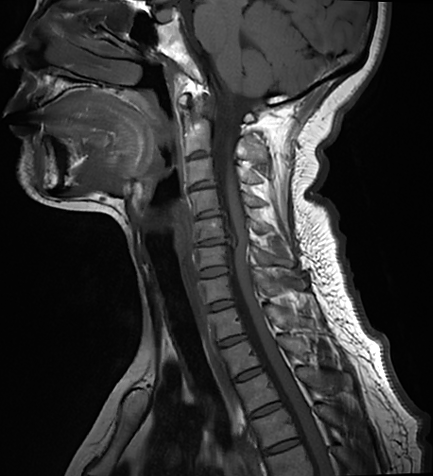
Image 1: T1-weighted MRI in the sagittal plane.
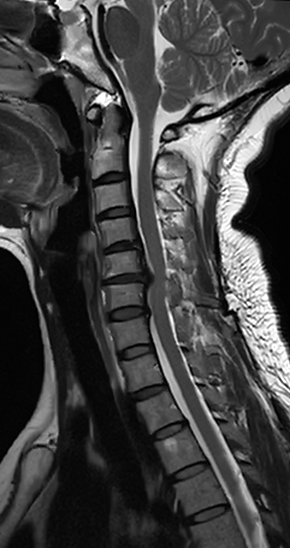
Image 2: sagittal T2 MRI.
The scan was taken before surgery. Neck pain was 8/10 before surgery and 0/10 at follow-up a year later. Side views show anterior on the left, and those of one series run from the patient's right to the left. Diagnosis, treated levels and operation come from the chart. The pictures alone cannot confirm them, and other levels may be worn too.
{"study": "cervical spine", "clinical_diagnosis": "cervical spondylosis", "levels": ["C5-6"], "operation": "anterior discectomy and fusion"}